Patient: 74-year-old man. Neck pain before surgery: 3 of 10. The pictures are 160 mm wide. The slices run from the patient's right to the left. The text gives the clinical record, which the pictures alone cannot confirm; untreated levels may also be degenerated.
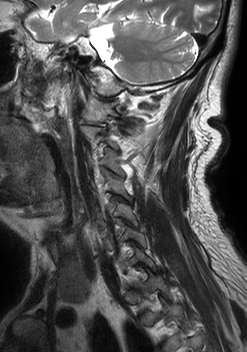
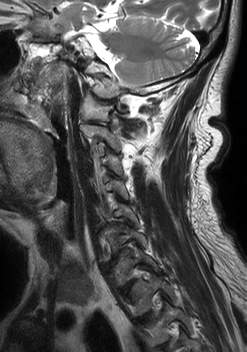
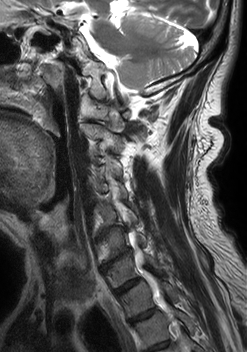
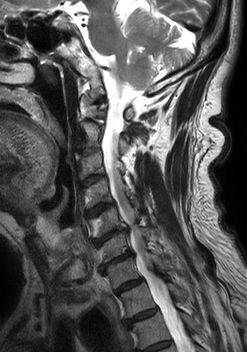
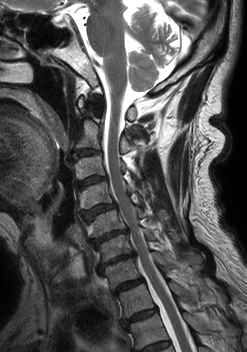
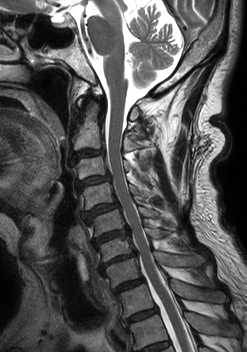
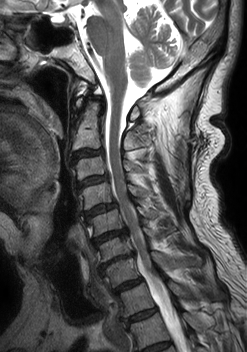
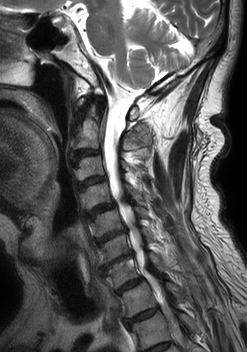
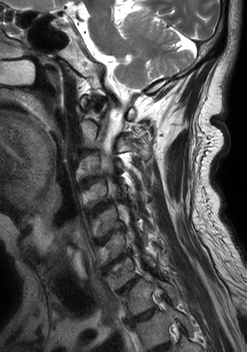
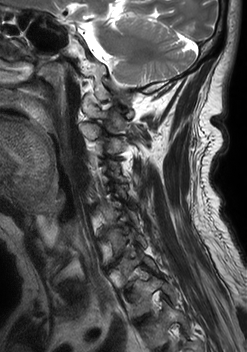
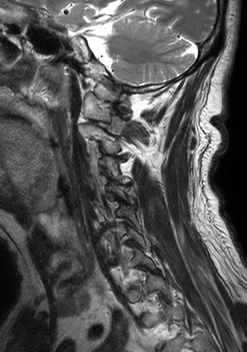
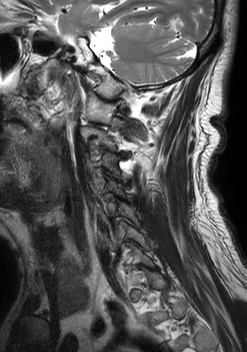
Study: Cervical spine, sagittal T2-weighted MRI.
Clinical diagnosis: symptomatic cervical spondylosis. The levels chosen for surgery are C4-C5, C5-C6 and C6-C7.